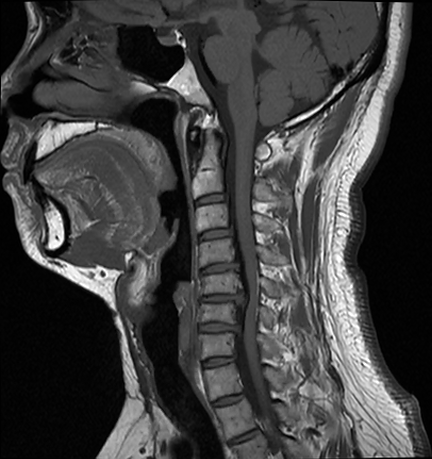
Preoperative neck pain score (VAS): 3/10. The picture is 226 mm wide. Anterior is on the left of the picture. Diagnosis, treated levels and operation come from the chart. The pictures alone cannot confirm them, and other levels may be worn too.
This is a T1-weighted MRI in the sagittal plane of the neck. The patient has cervical spondylosis with both myelopathy and radiculopathy. Surgery treated C4/C5, C5/C6 and C6/C7. Treatment: hybrid anterior surgery combining discectomy and corpectomy with fusion, C4/C5, C5/C6 and C6/C7.